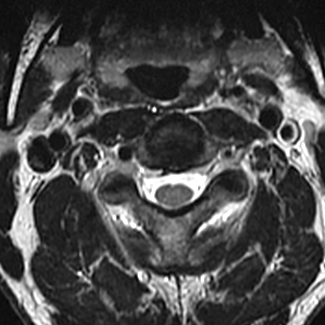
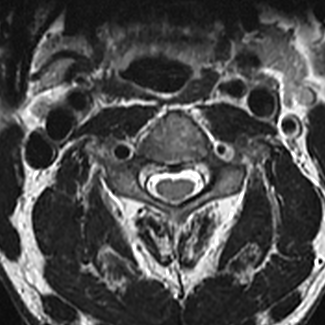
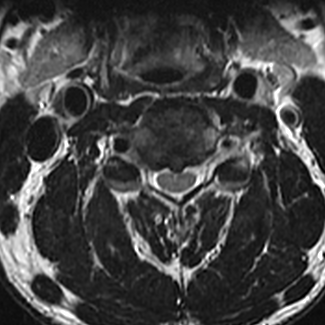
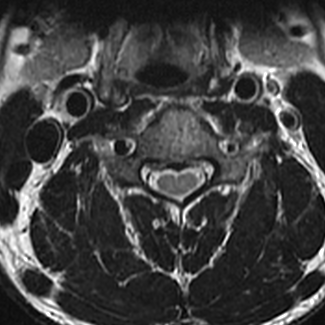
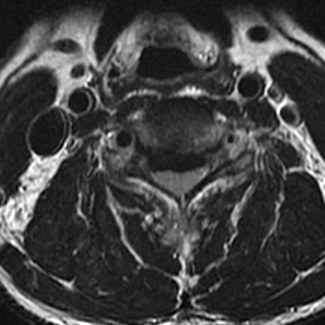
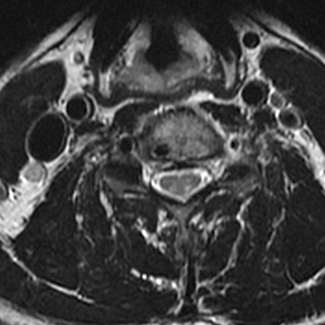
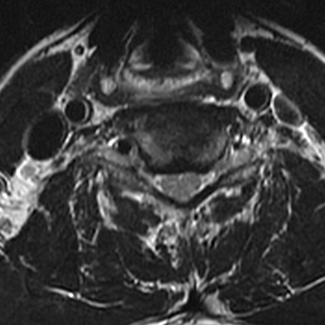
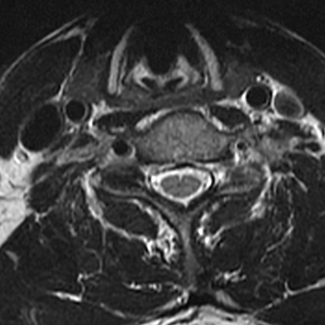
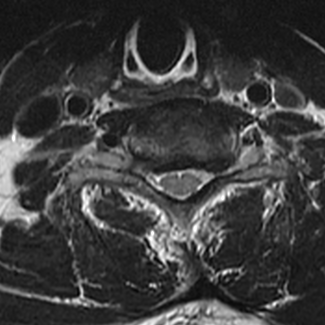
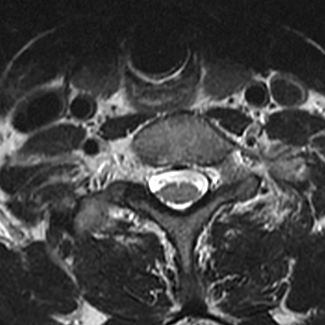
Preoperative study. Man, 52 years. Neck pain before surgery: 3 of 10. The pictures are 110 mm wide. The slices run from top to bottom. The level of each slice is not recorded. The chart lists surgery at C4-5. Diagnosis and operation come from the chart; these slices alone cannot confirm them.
- Transverse T2 MRI of the cervical spine.
- Diagnosis: cervical spondylosis.